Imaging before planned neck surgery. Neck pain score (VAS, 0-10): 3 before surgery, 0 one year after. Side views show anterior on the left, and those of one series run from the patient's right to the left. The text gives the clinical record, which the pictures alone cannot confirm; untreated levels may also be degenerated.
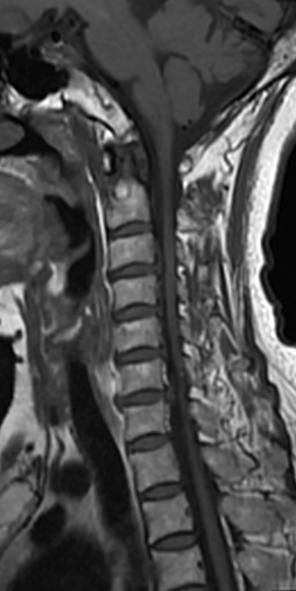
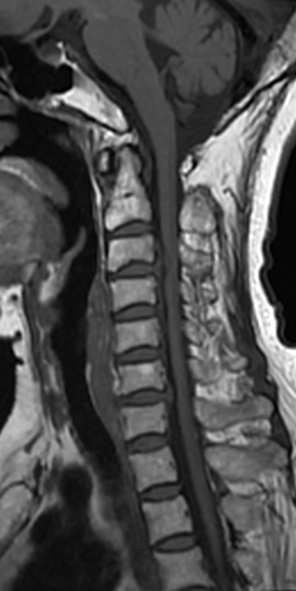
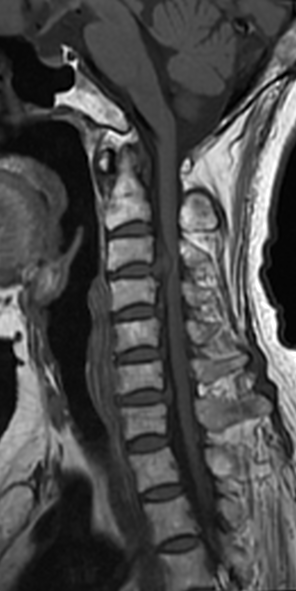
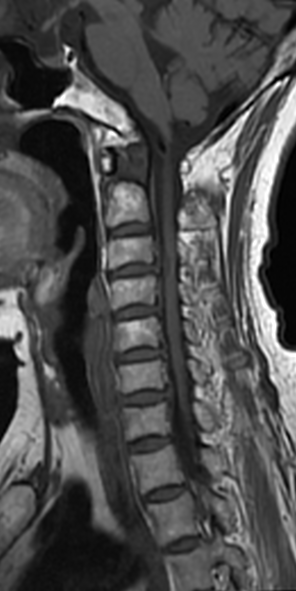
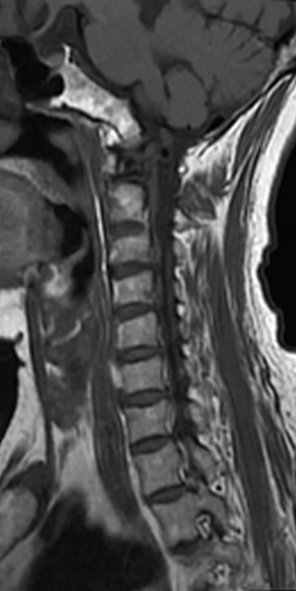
Images 1 to 5: sagittal T1 MRI.
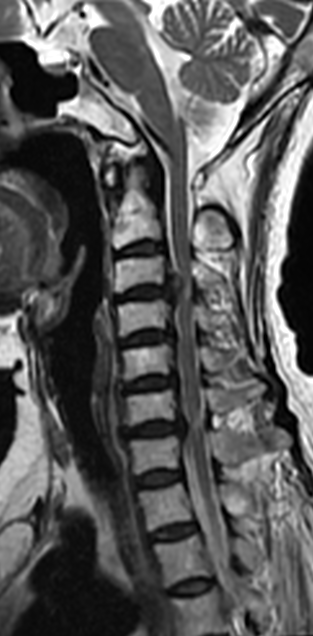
Image 6: sagittal T2 MRI.
- Diagnosis: cervical spondylosis.
- Two disc levels were treated: C3/C4 and C6/C7.
- Surgery was anterior cervical discectomy and fusion at C3/C4 and C6/C7.